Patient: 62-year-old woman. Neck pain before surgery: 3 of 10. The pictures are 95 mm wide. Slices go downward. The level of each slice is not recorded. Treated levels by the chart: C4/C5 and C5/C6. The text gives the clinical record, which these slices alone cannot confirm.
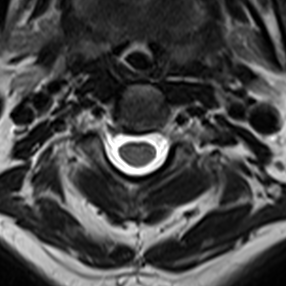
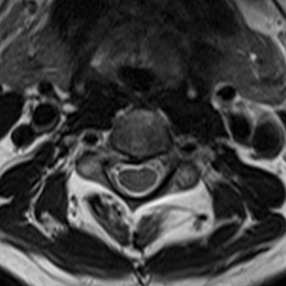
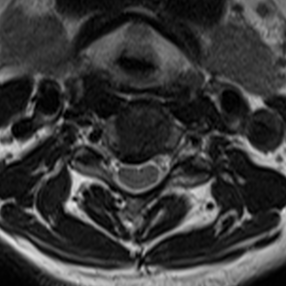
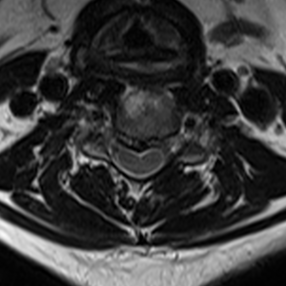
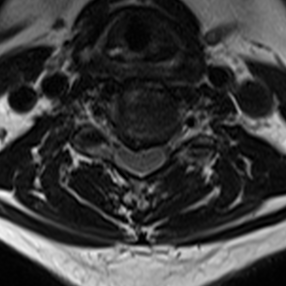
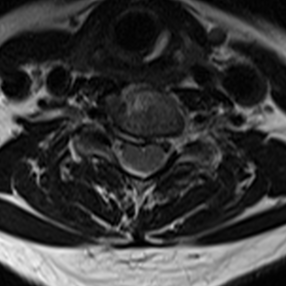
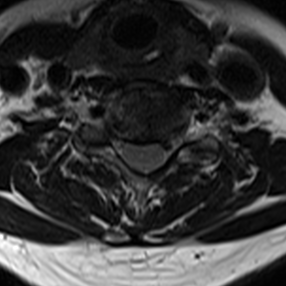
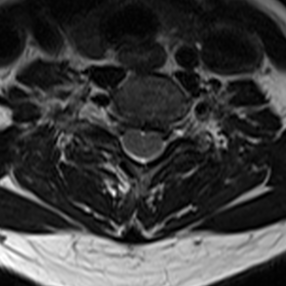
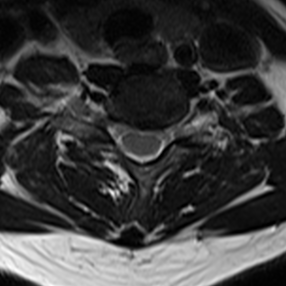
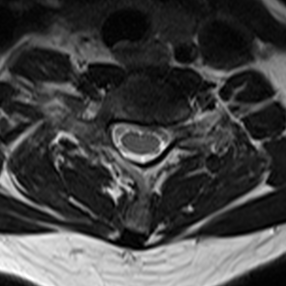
Transverse T2 MRI of the cervical spine. The patient has symptomatic cervical spondylosis. Surgery was anterior corpectomy and fusion.